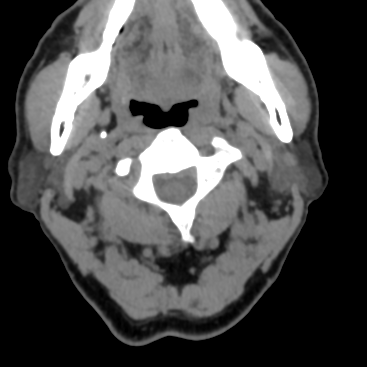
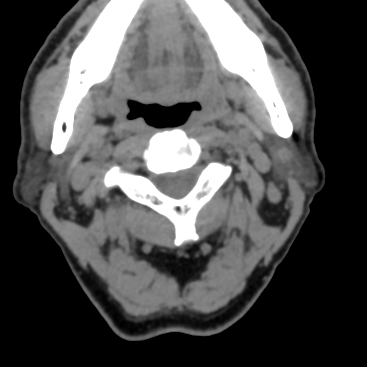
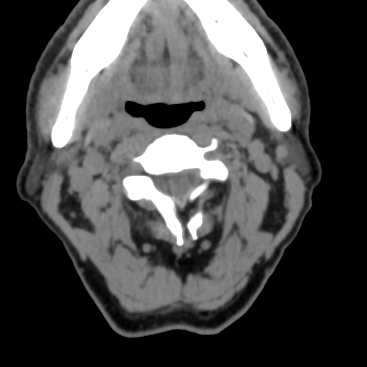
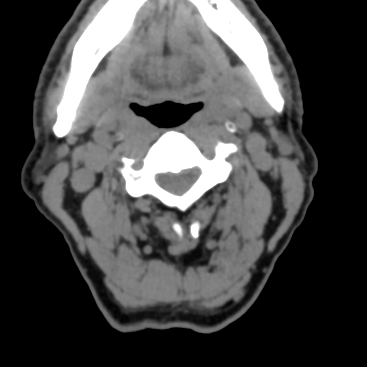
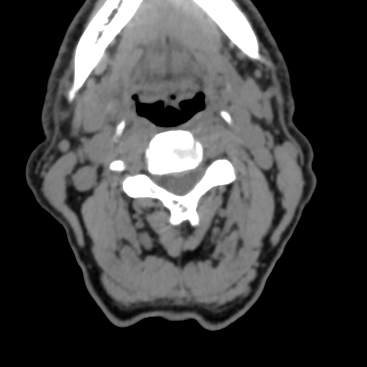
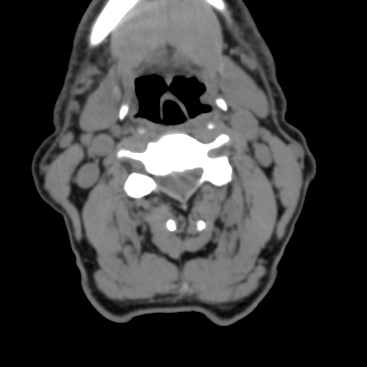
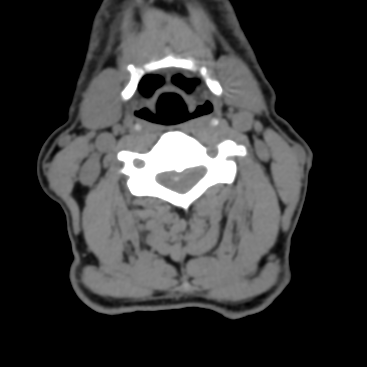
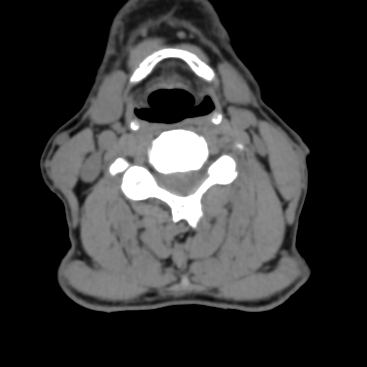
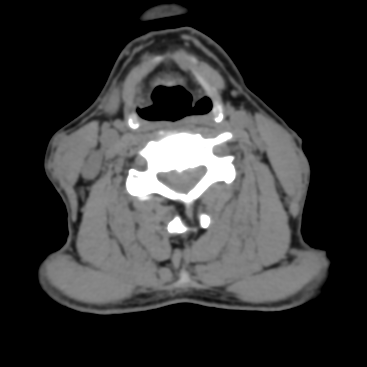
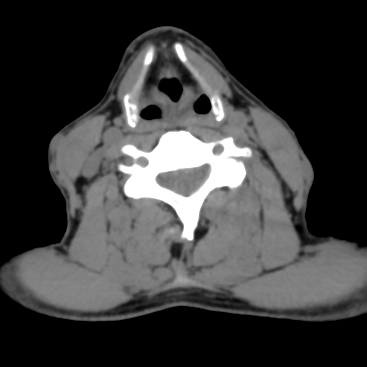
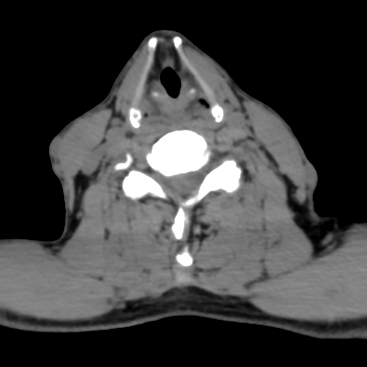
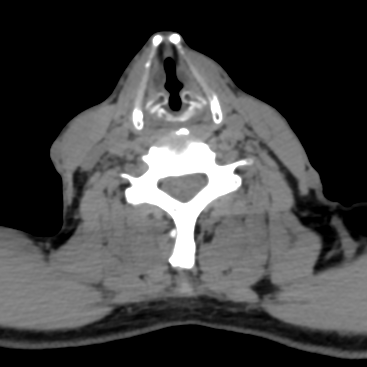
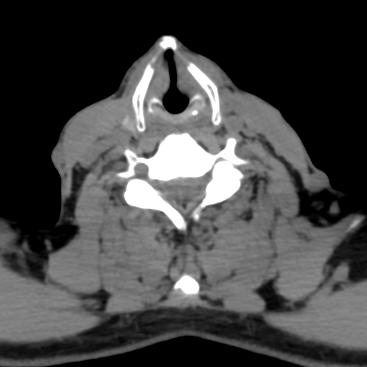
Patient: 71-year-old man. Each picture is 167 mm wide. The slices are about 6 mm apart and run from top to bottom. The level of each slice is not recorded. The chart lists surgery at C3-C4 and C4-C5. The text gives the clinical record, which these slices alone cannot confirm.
Study: Cervical spine, axial CT in a soft-tissue window.
Clinical diagnosis: cervical spondylosis. Surgery was anterior cervical discectomy and fusion.